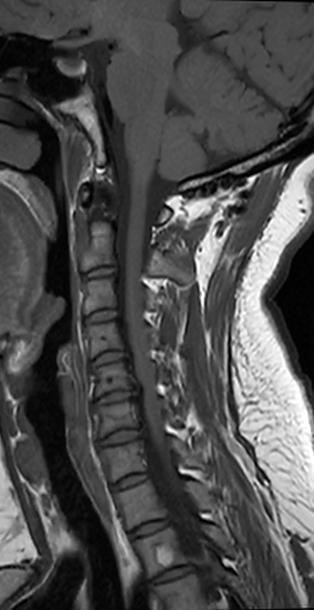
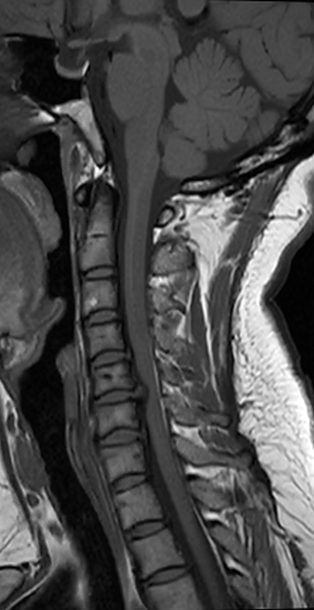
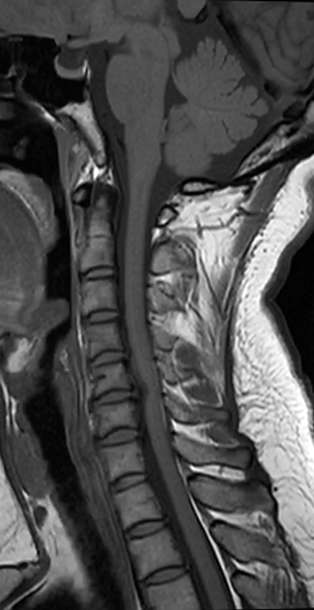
Images 1 to 3: sagittal T1 MRI.
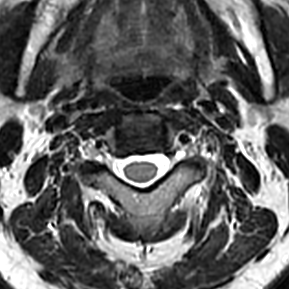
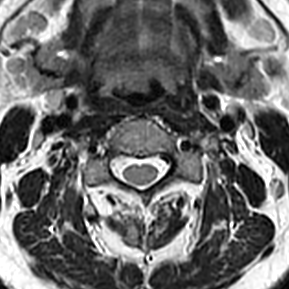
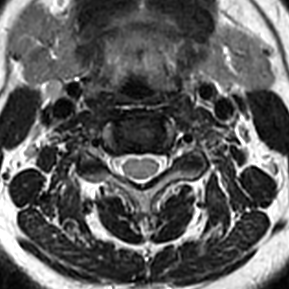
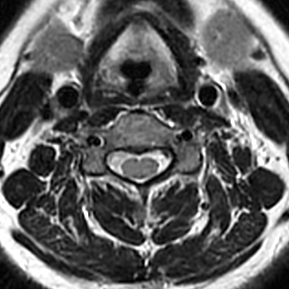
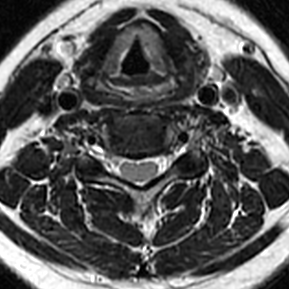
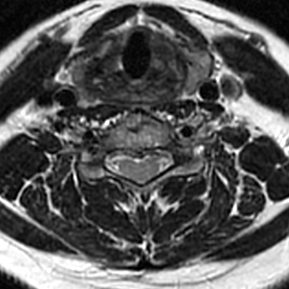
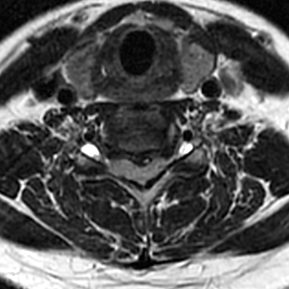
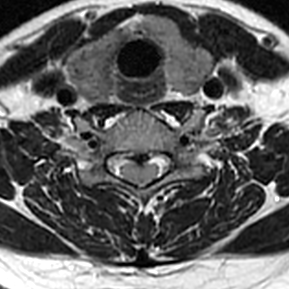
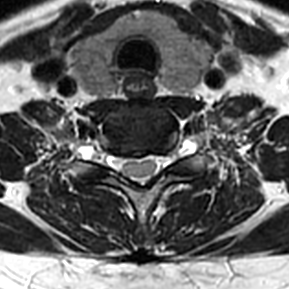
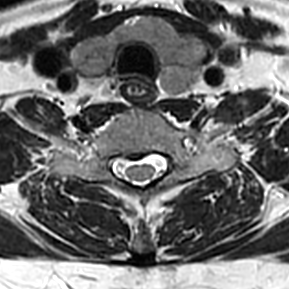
Images 4 to 13: transverse T2 MRI.
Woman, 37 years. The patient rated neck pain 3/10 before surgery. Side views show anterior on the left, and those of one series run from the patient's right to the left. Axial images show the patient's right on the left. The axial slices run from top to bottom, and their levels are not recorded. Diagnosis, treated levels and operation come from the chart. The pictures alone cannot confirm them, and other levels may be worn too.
- Clinical diagnosis: symptomatic cervical spondylosis.
- The treated level is C5-6.
- Surgery was anterior discectomy and fusion at C5-6.